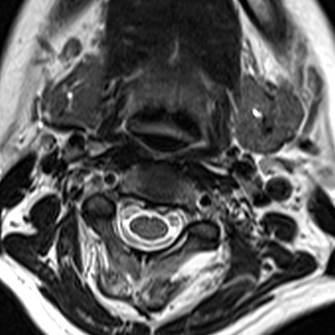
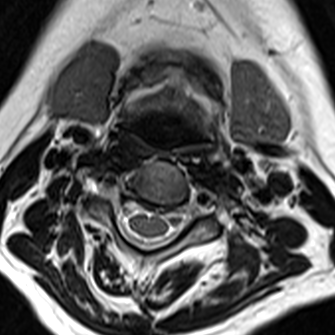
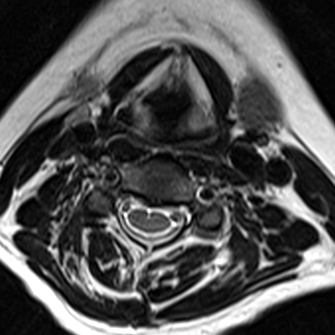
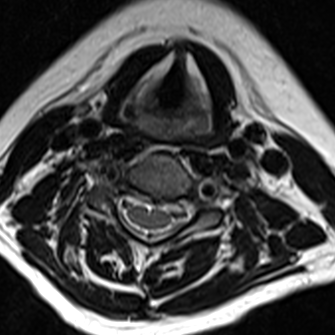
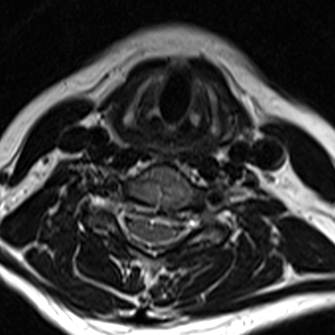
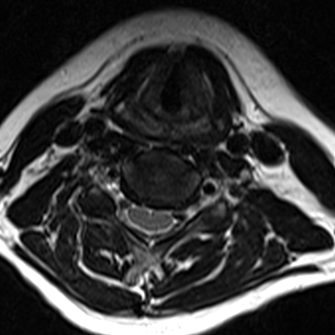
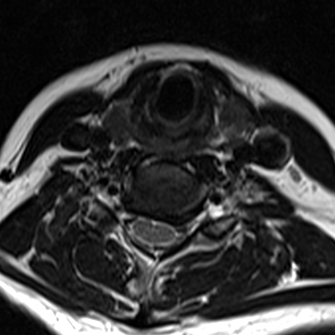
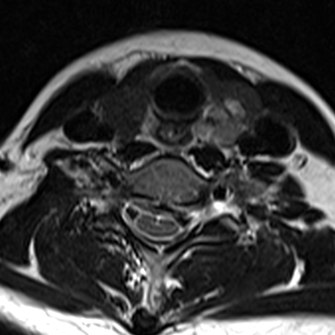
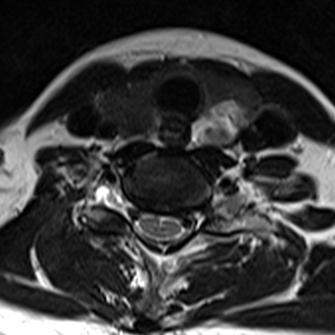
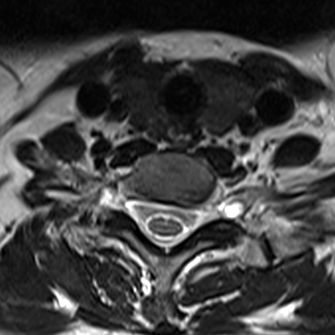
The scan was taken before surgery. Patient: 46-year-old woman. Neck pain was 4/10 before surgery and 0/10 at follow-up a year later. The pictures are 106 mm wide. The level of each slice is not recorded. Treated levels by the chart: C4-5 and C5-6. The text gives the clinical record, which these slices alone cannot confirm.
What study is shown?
Transverse T2 MRI of the cervical spine.
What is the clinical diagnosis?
Cervical spondylosis.
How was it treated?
Treatment: ACDF.